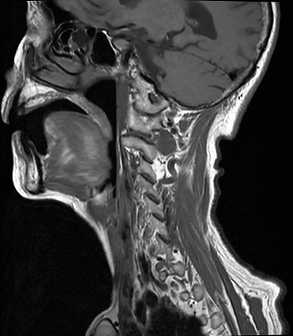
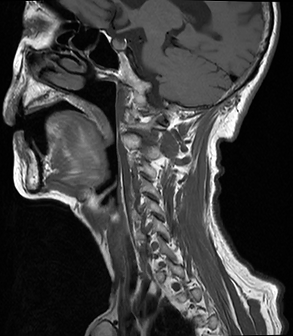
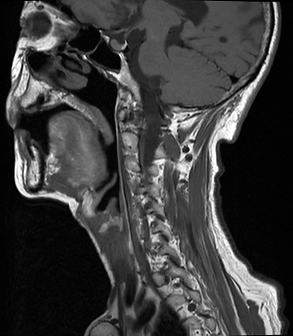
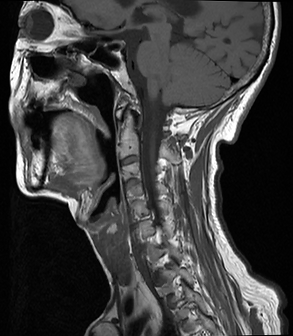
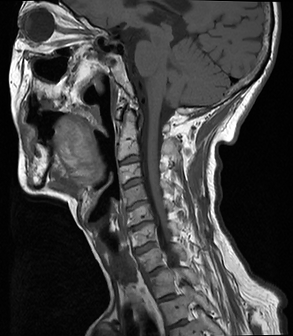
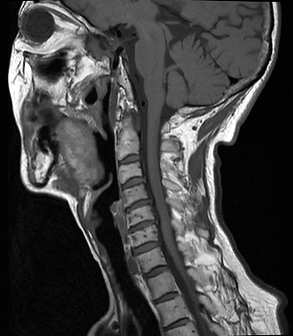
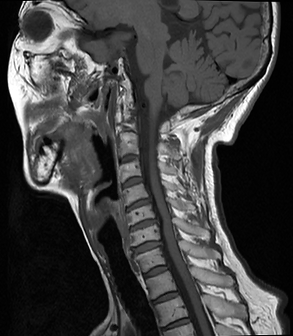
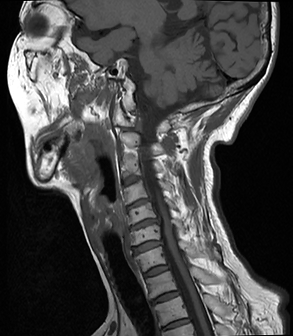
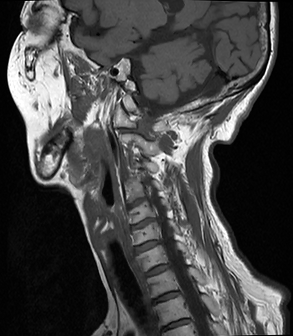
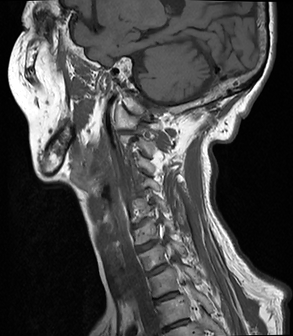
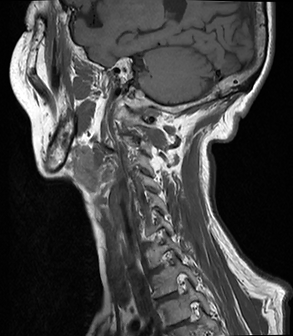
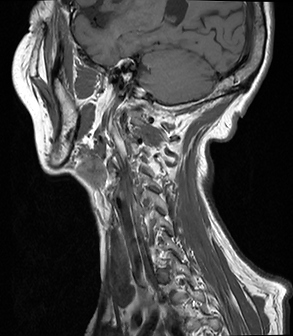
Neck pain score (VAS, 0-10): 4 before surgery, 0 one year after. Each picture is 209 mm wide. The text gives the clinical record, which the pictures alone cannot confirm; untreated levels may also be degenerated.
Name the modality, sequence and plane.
Cervical spine, sagittal T1-weighted MRI.
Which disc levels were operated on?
C5/C6.
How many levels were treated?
One level.
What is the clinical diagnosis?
Spondylosis of the cervical spine.
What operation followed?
Surgery was ACDF at C5/C6.